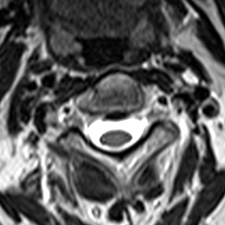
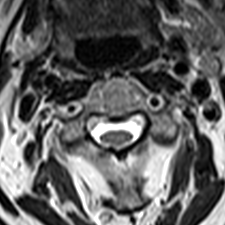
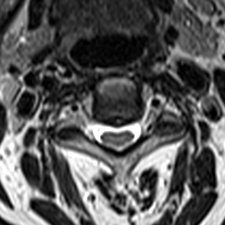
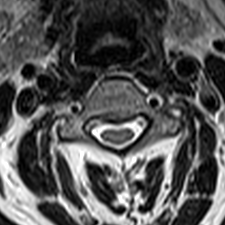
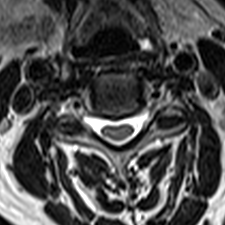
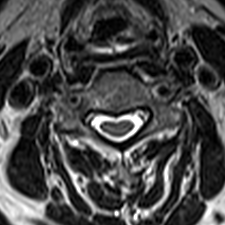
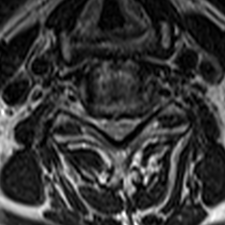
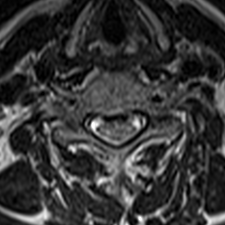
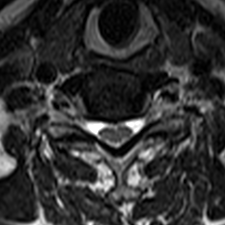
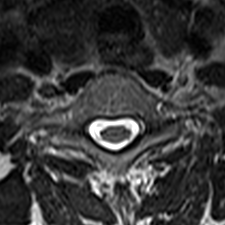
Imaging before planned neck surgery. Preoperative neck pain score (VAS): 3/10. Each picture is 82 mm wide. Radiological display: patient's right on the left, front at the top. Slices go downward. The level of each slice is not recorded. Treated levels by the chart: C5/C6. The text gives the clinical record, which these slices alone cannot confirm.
Axial T2-weighted MRI of the cervical spine. The clinical diagnosis was symptomatic cervical spondylosis. Treatment: anterior cervical discectomy and fusion.